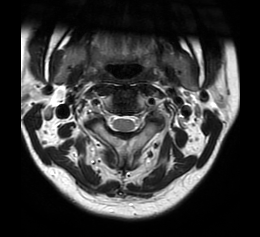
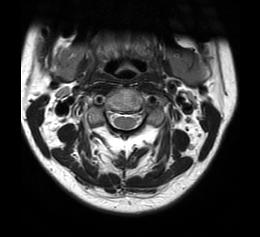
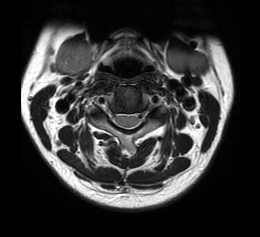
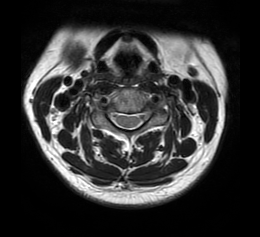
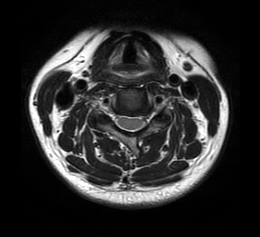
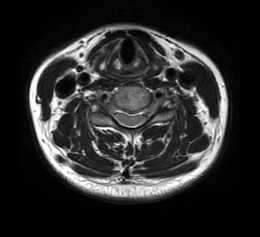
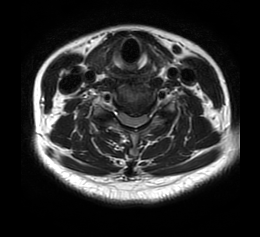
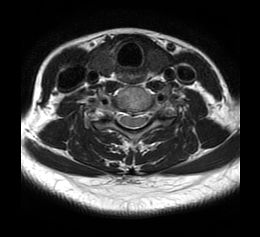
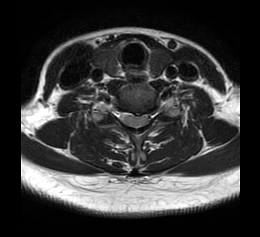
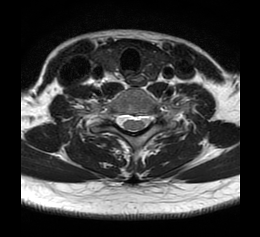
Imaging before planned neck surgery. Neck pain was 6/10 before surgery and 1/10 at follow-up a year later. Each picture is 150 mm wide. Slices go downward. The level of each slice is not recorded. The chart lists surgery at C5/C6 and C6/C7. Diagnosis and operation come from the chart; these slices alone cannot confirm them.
This is a T2-weighted MRI in the axial plane of the neck. The patient has cervical spondylosis with both myelopathy and radiculopathy. Surgery was anterior cervical discectomy and fusion (ACDF).